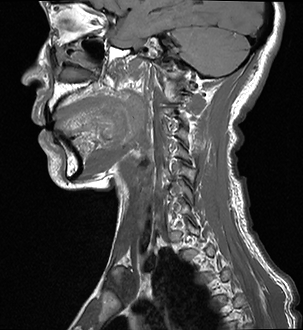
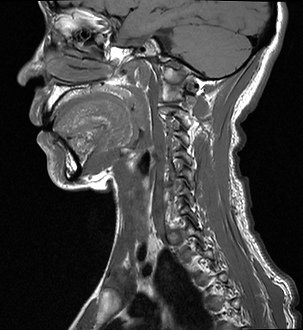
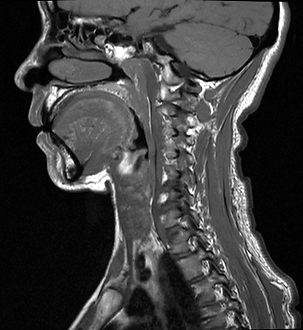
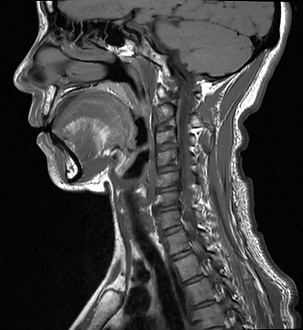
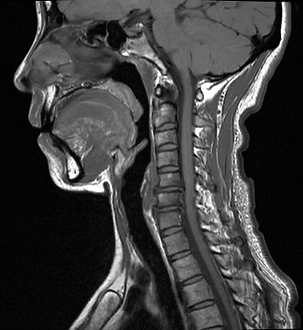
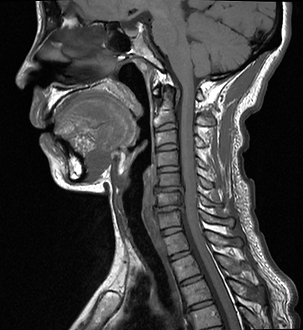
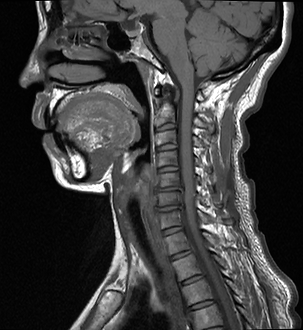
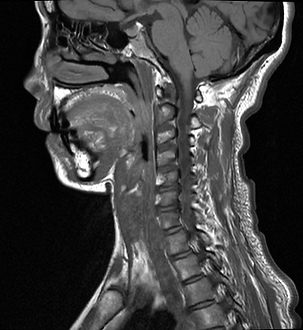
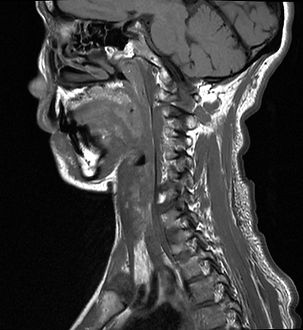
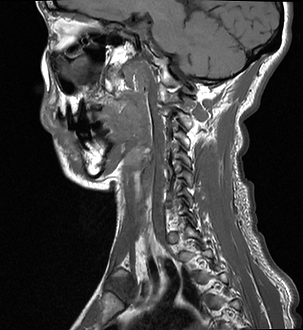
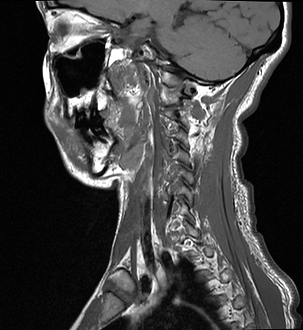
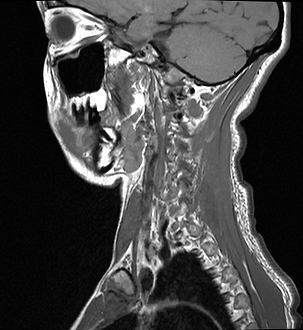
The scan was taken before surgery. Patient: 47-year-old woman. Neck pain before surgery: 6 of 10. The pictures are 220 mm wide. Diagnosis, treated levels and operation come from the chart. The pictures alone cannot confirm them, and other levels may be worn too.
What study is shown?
T1-weighted MRI in the sagittal plane of the cervical spine.
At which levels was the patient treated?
C5-C6 and C6-C7.
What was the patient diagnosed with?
Cervical spondylosis.
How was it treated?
Surgery was anterior discectomy and fusion at C5-C6 and C6-C7.